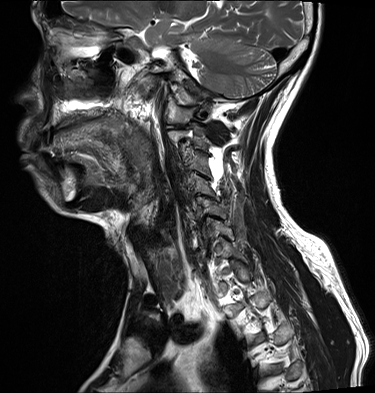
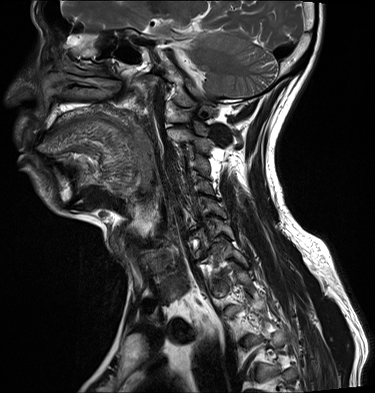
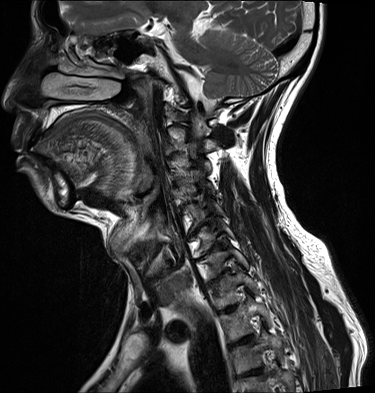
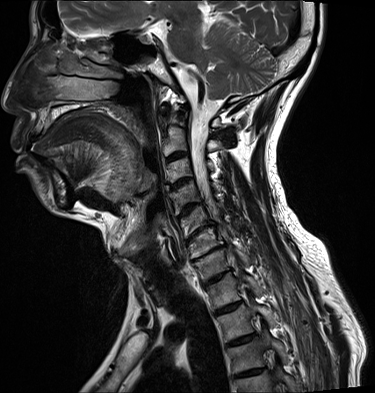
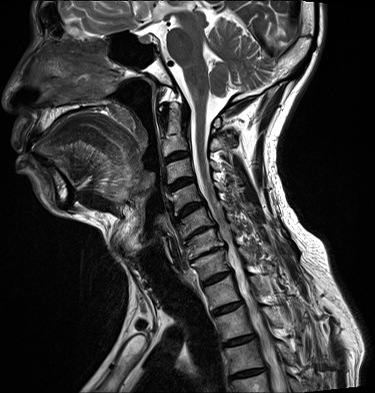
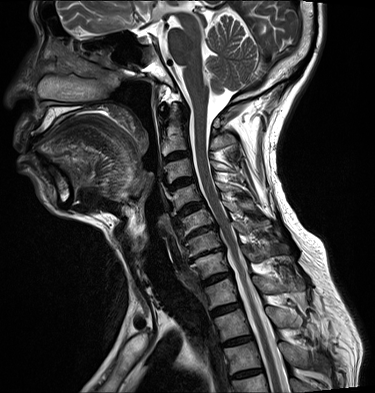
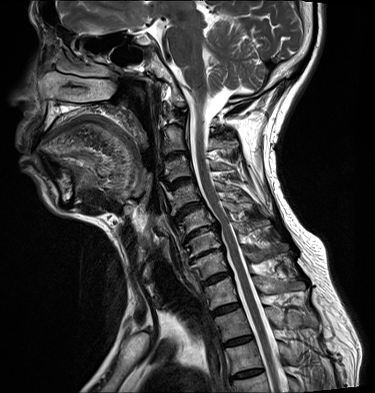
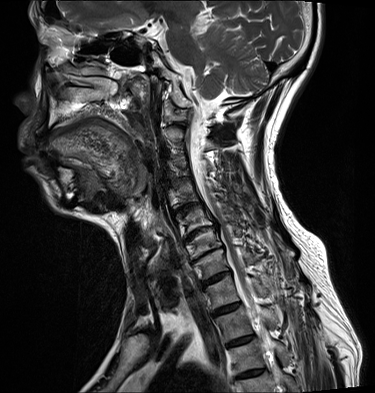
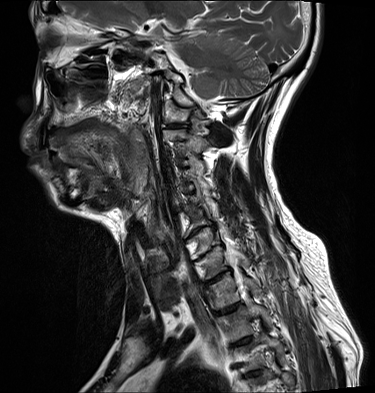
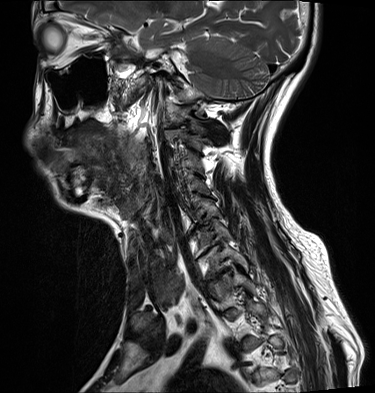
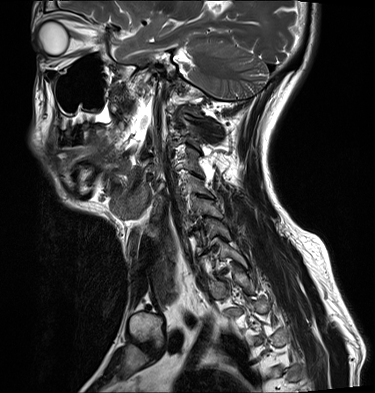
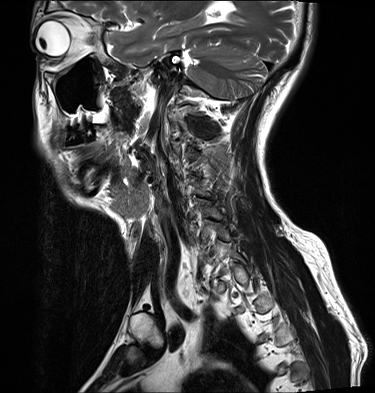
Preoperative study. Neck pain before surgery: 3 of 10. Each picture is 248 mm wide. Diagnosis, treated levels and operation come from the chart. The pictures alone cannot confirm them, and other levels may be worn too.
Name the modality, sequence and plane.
Sagittal T2-weighted MRI of the cervical spine.
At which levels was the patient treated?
C4-C5 and C5-C6.
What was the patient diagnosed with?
Cervical spondylosis.
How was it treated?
Treatment: anterior cervical corpectomy and fusion of C5 (C4-C5 and C5-C6).